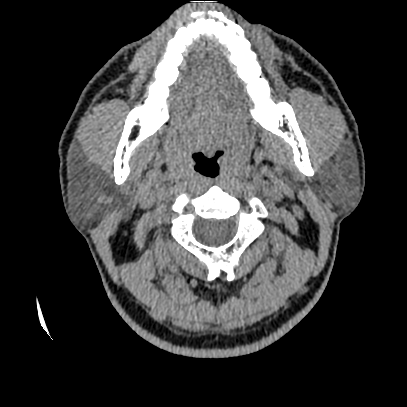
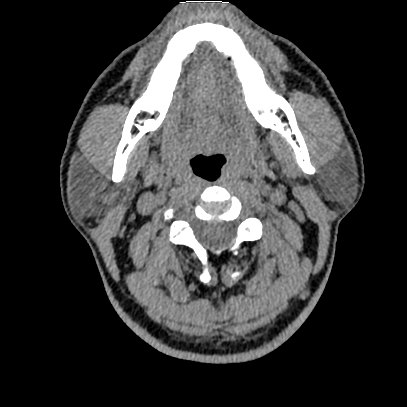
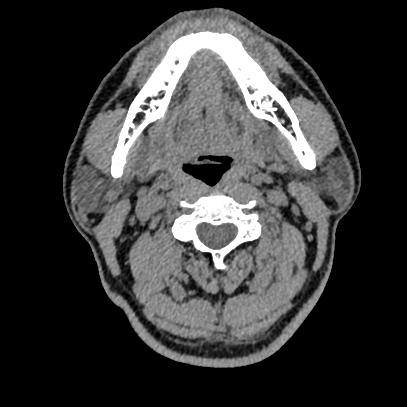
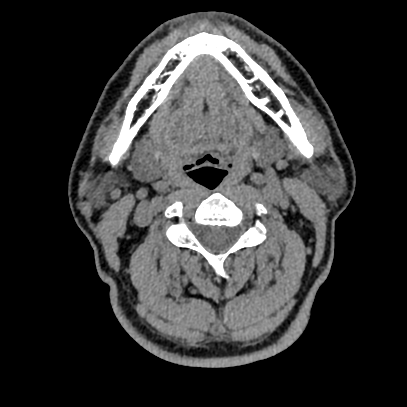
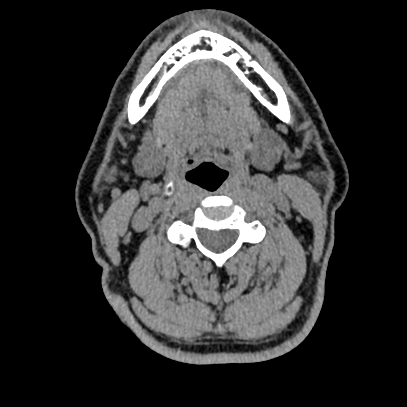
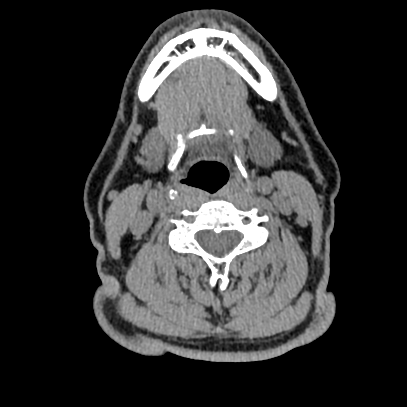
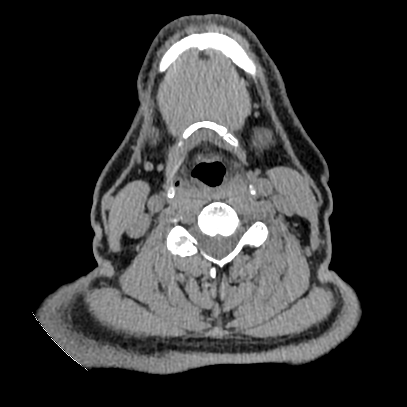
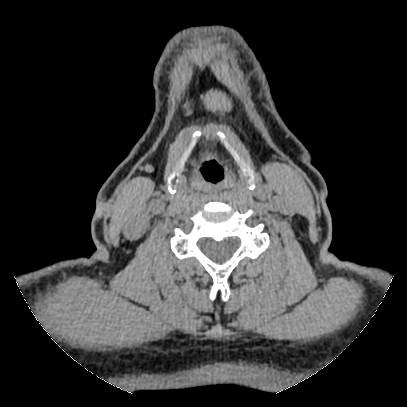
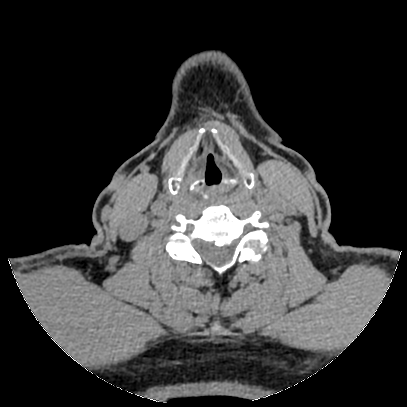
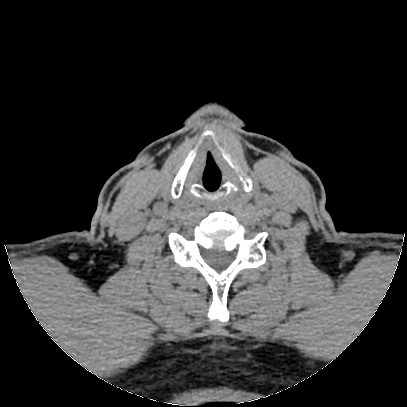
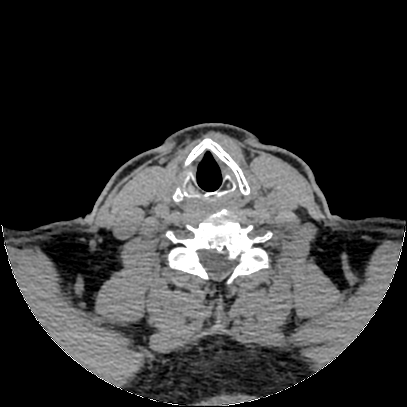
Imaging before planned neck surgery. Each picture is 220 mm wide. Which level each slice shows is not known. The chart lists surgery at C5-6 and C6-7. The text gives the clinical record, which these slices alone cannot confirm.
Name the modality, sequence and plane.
Cervical spine, transverse CT.
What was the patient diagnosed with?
Symptomatic cervical spondylosis.
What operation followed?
Surgery was ACDF.